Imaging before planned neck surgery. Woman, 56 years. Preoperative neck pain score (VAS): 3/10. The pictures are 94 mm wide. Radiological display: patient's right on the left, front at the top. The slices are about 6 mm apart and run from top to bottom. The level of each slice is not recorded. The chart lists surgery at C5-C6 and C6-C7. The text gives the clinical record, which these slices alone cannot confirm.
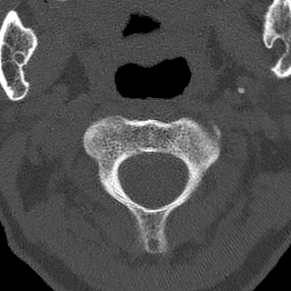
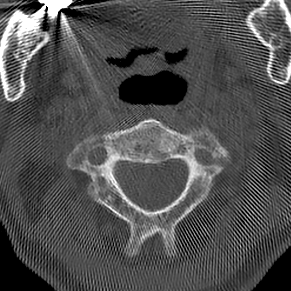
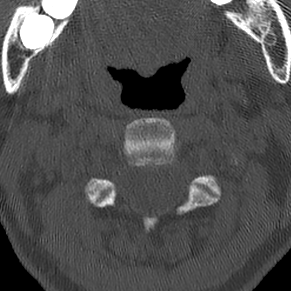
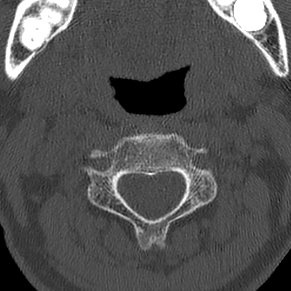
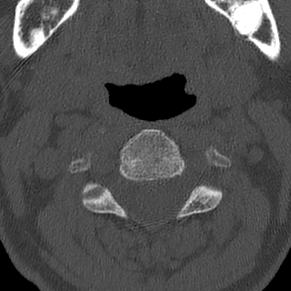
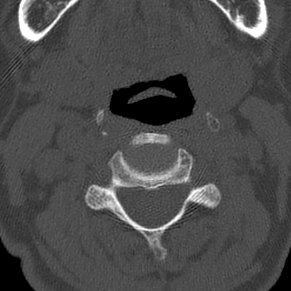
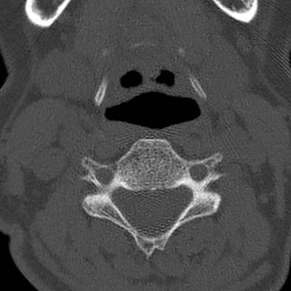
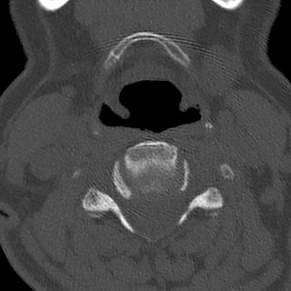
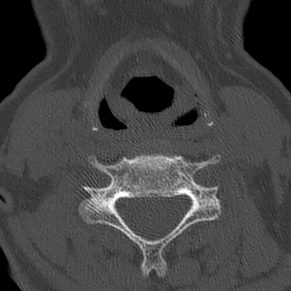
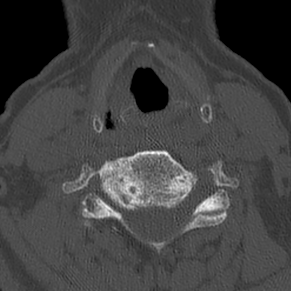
Study: This is an axial CT in a bone window of the neck.
The clinical diagnosis was spondylosis of the cervical spine. Surgery was ACDF.